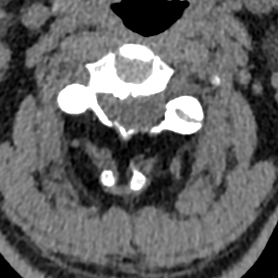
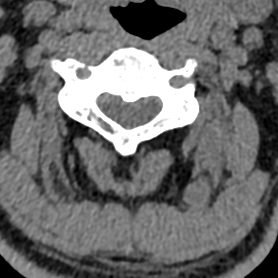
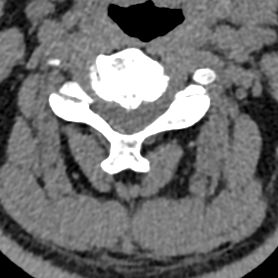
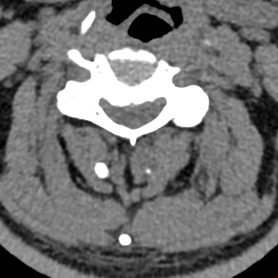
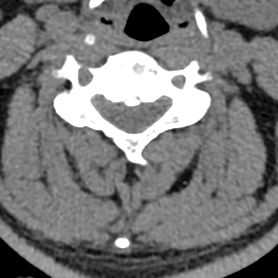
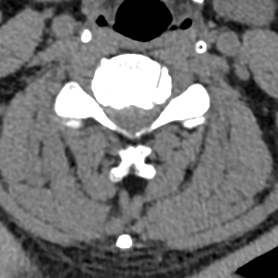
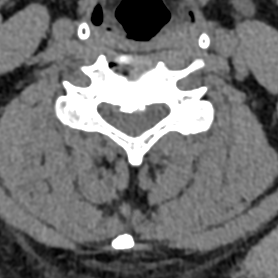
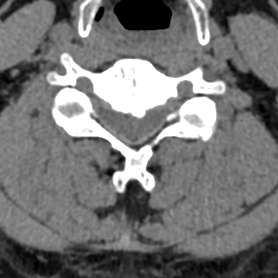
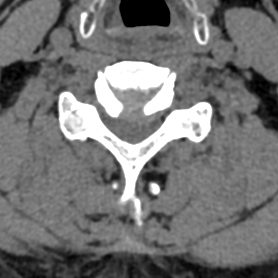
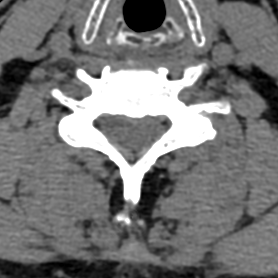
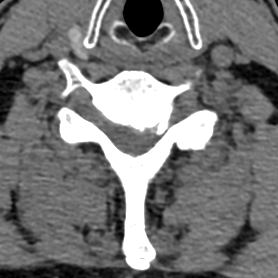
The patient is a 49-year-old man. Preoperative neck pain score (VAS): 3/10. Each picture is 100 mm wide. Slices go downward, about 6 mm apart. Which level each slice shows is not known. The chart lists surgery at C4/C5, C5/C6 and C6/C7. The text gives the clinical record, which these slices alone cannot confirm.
{"study": "axial CT", "clinical_diagnosis": "cervical spondylosis with both myelopathy and radiculopathy", "operation": "ACCF"}